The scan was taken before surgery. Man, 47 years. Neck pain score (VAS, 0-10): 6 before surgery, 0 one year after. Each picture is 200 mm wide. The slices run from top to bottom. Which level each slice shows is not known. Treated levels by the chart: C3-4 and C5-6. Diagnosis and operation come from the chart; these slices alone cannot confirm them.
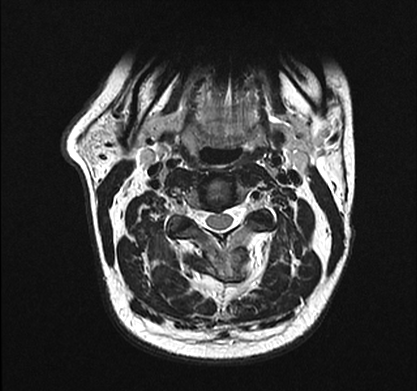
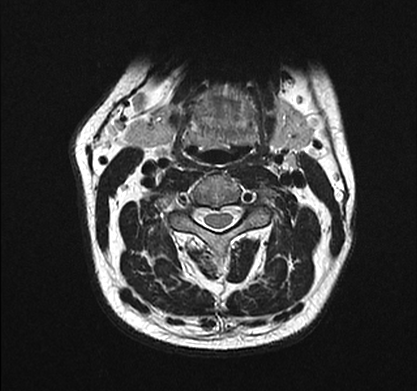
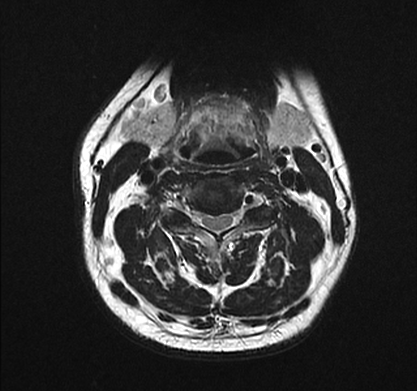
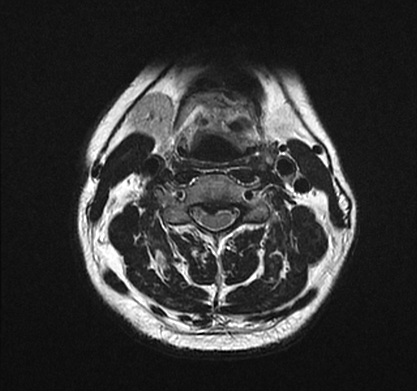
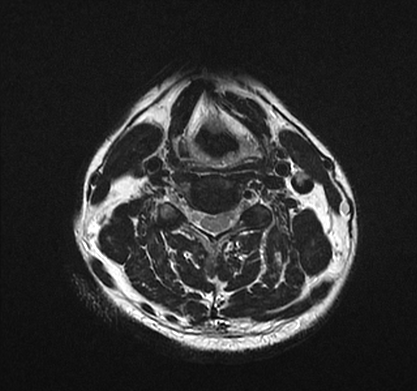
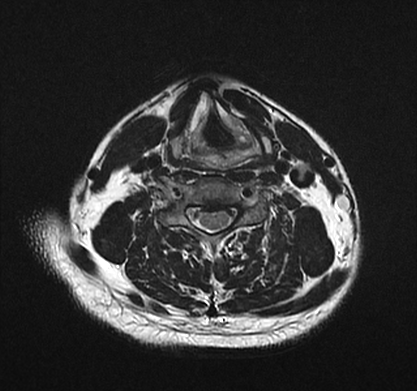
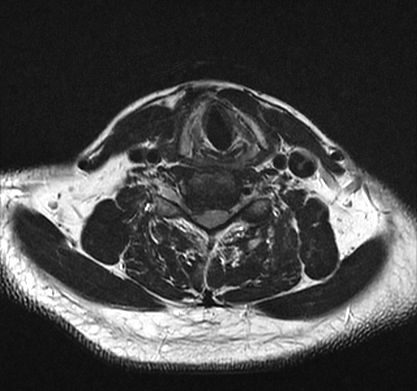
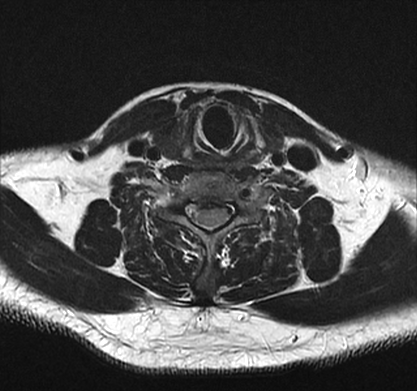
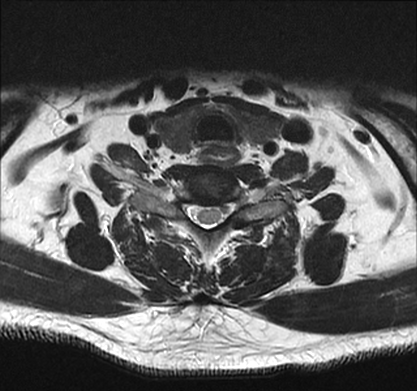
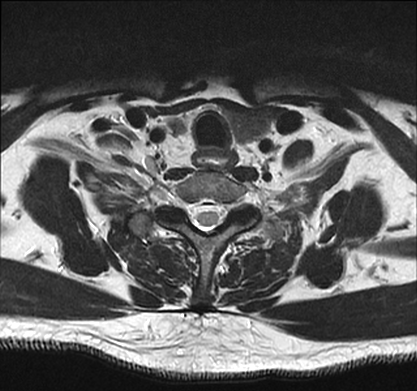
Cervical spine, T2-weighted MRI in the axial plane. The clinical diagnosis was spondylosis of the cervical spine. The patient went on to ACDF.